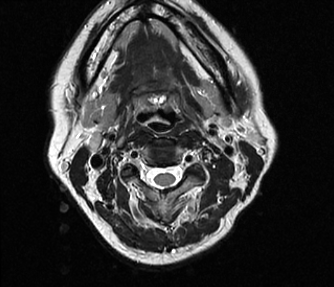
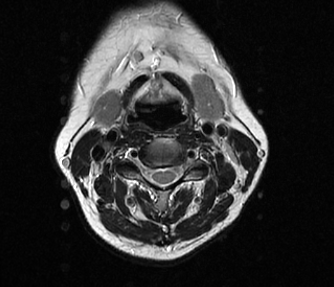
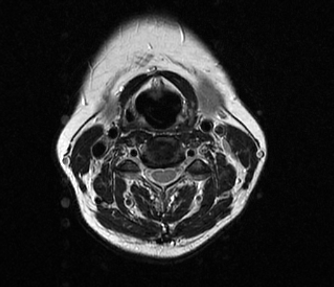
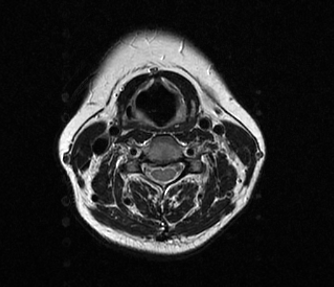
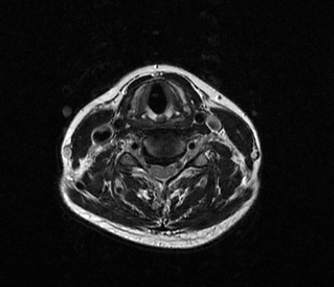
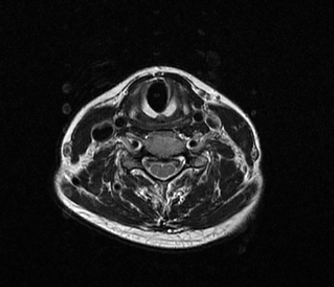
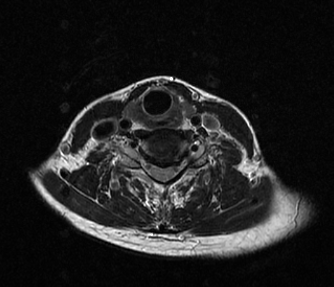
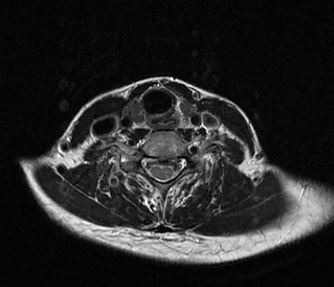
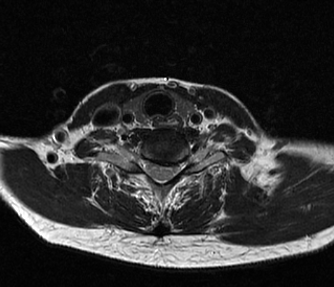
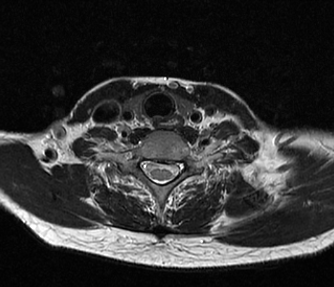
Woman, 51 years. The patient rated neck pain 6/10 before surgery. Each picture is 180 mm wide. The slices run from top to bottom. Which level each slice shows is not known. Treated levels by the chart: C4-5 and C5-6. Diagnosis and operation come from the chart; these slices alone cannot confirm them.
Cervical spine, T2-weighted MRI in the axial plane. Diagnosis: symptomatic cervical spondylosis. The patient went on to anterior discectomy and fusion.